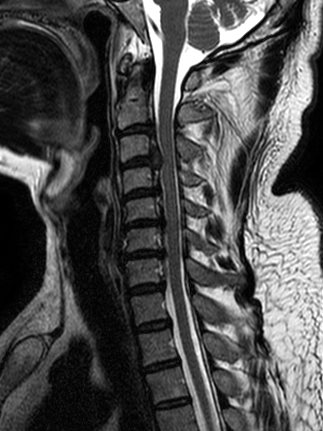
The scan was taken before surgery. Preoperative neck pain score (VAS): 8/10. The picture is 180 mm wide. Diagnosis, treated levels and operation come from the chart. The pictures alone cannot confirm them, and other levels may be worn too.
Sagittal T2 MRI of the cervical spine. The patient has symptomatic cervical spondylosis. The levels chosen for surgery are C3-4, C4-5, C5-6 and C6-7. The patient went on to ACDF at C3-4, C4-5, C5-6 and C6-7.